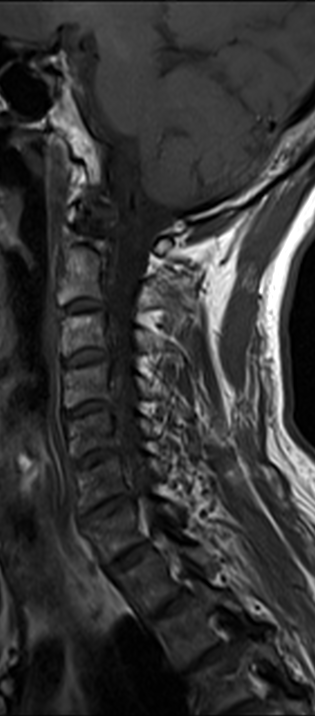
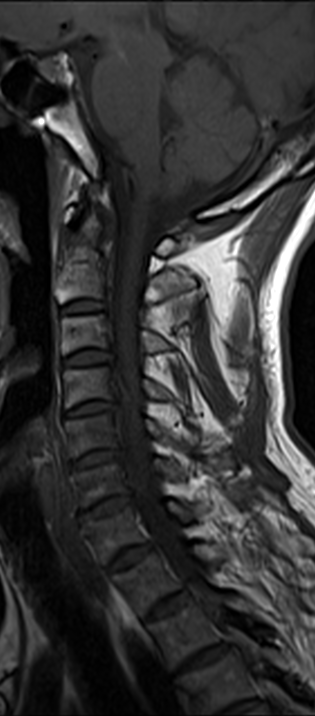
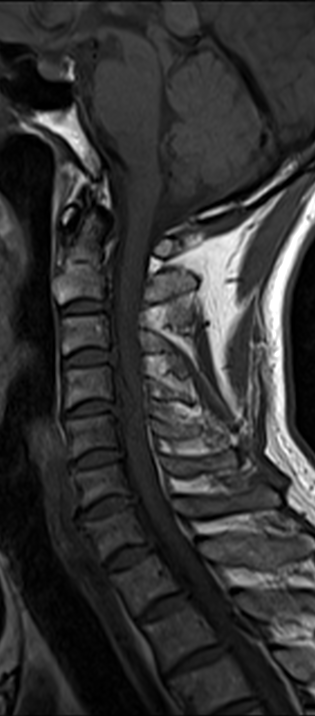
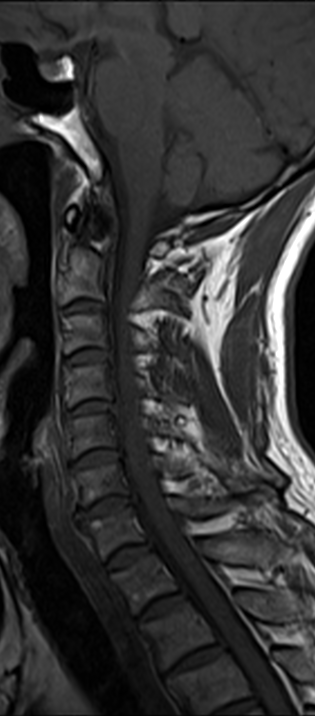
Images 1 to 4: sagittal T1-weighted MRI.
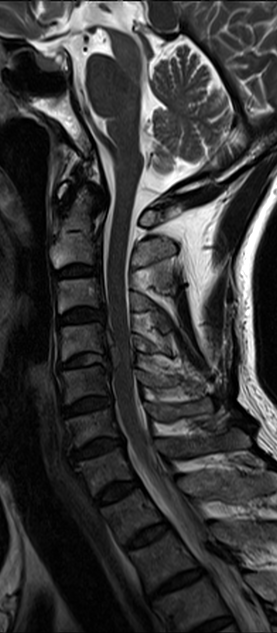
Image 5: sagittal T2 MRI.
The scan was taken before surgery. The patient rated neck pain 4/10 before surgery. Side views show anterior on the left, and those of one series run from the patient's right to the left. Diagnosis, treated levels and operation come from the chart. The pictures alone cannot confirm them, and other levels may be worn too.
- The patient has cervical spondylosis.
- Two disc levels were treated: C3/C4 and C4/C5.
- The patient went on to anterior discectomy and fusion at C3/C4 and C4/C5.